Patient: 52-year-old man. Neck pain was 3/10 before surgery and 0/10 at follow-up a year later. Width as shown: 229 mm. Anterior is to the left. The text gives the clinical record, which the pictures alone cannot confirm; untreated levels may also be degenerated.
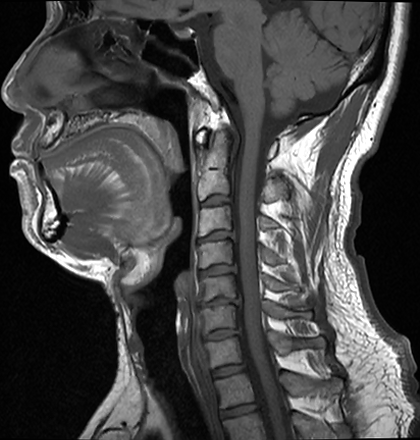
Study: This is a sagittal T1-weighted MRI of the neck.
Diagnosis: symptomatic cervical spondylosis. Two disc levels were treated: C5-6 and C6-7. Surgery was anterior cervical discectomy and fusion (ACDF) at C5-6 and C6-7.